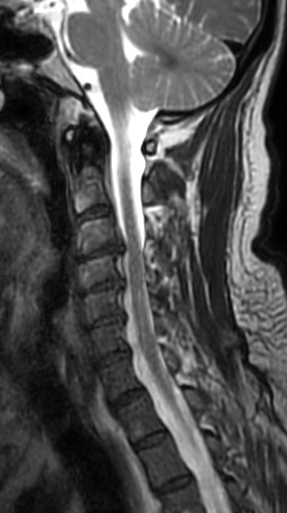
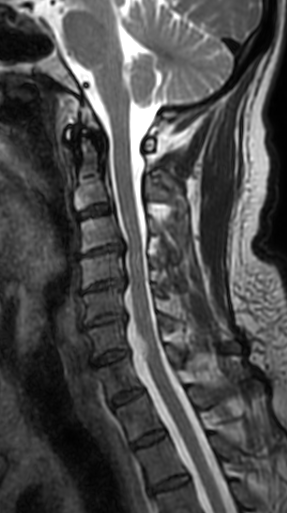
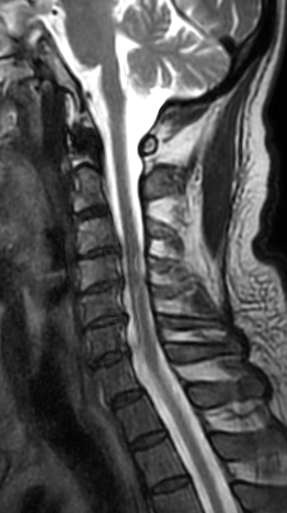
Images 1 to 3: sagittal T2-weighted MRI.
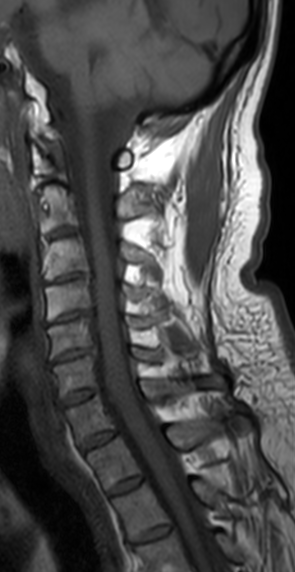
Image 4: sagittal T1-weighted MRI.
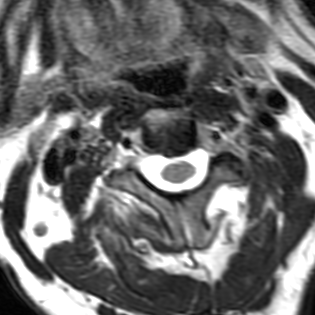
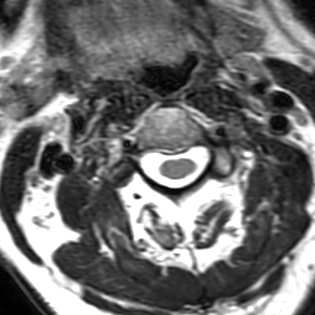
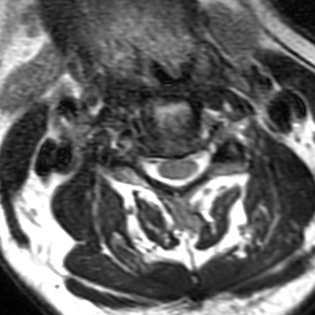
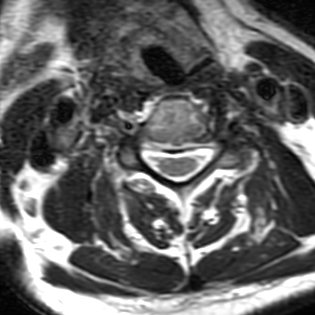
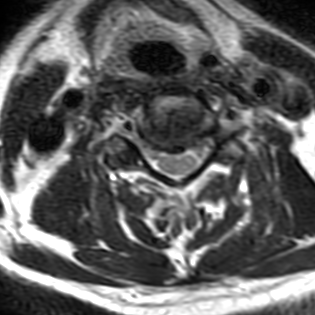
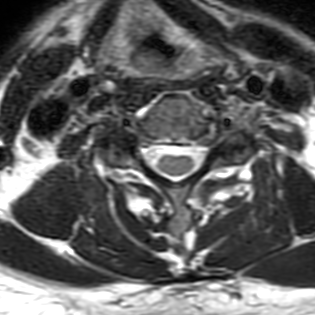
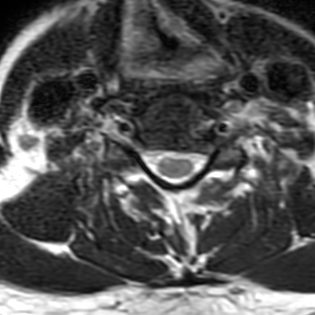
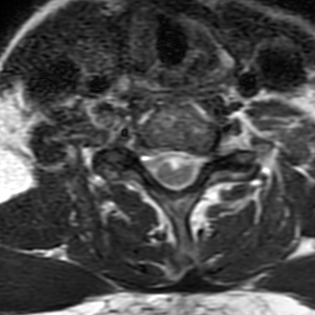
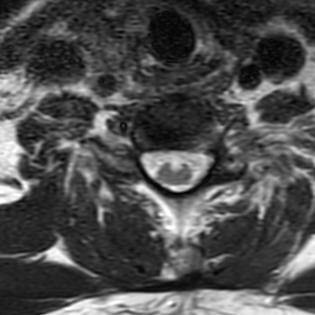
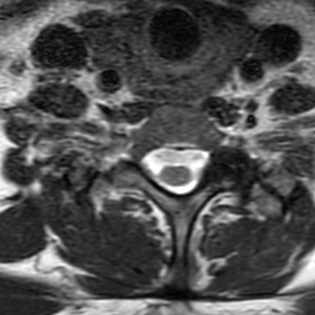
Images 5 to 14: T2-weighted MRI in the axial plane.
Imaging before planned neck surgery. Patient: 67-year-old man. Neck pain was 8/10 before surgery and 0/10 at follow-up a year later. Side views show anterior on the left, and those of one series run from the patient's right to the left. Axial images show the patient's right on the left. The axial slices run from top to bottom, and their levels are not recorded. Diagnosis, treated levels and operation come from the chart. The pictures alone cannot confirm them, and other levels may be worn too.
- The patient has cervical spondylosis.
- Surgery treated C4/C5 and C5/C6.